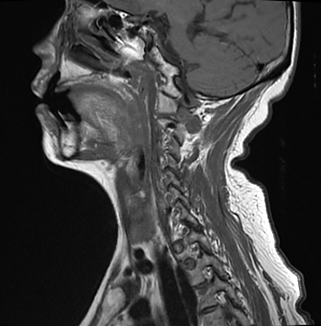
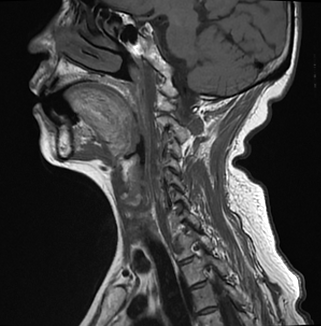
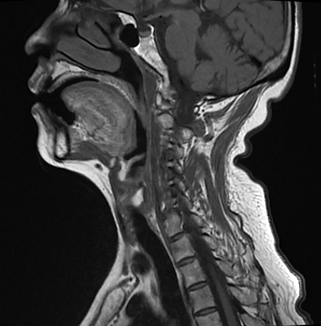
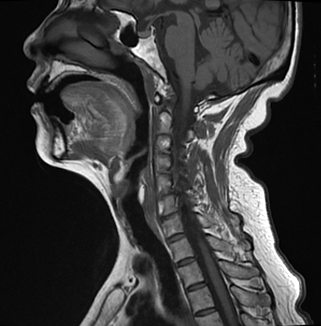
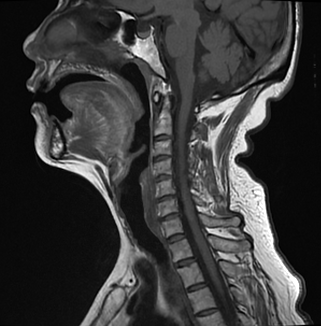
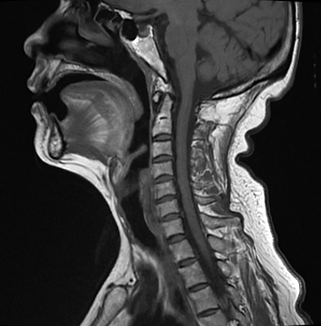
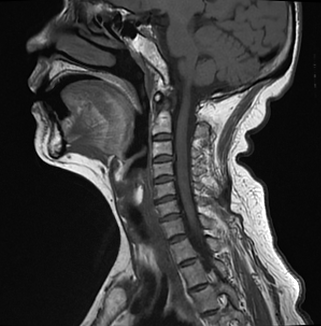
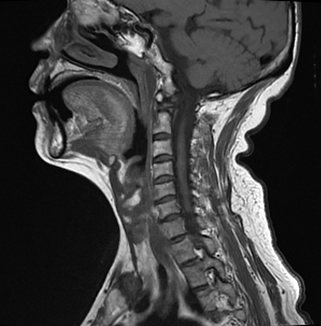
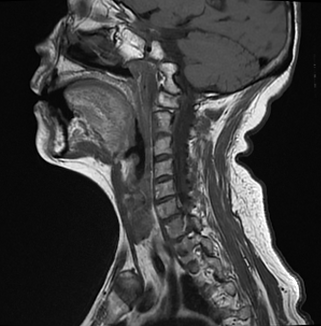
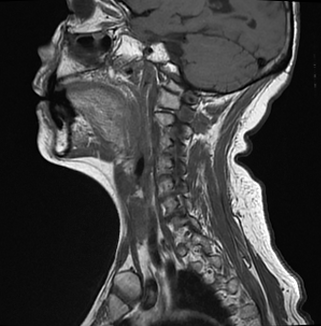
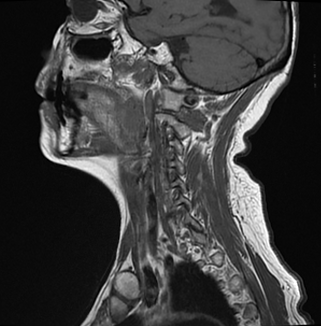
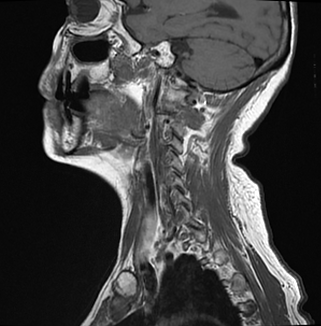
Images 1 to 12: sagittal T1 MRI.
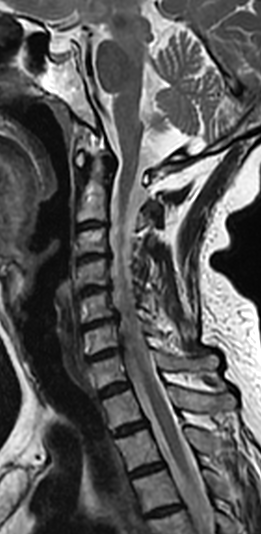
Image 13: sagittal T2-weighted MRI.
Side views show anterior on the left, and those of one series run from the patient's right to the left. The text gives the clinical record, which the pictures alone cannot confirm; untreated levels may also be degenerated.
The clinical diagnosis was spondylosis of the cervical spine. The treated levels are C5-6 and C6-7. Surgery was anterior cervical discectomy and fusion at C5-6 and C6-7.